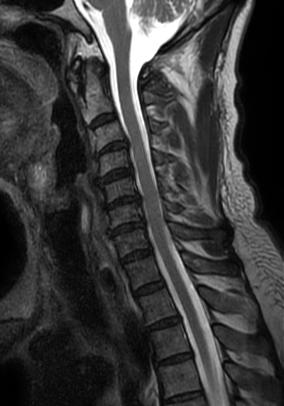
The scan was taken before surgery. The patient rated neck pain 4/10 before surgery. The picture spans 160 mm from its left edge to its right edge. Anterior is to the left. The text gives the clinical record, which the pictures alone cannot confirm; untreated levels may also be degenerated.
This is a T2-weighted MRI in the sagittal plane of the neck. The patient has spondylosis of the cervical spine. Surgery treated C5/C6 and C6/C7. The patient went on to ACDF at C5/C6 and C6/C7.